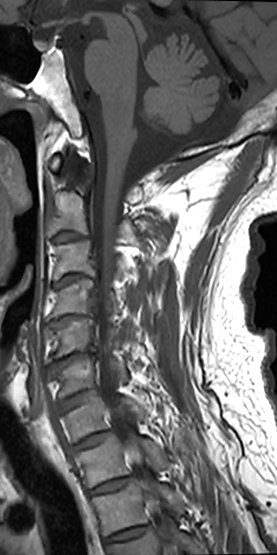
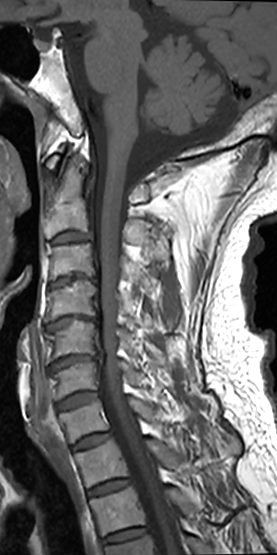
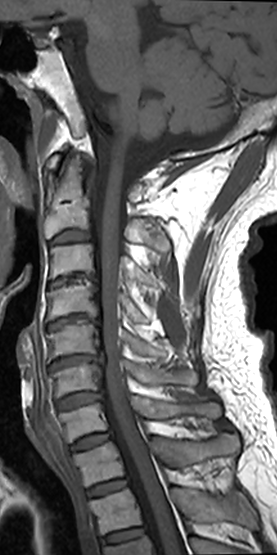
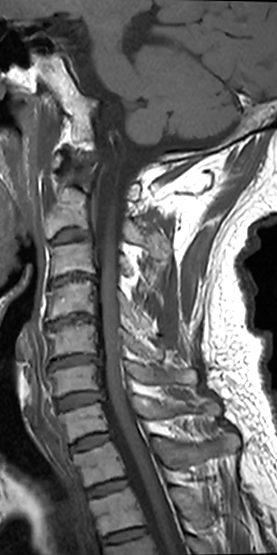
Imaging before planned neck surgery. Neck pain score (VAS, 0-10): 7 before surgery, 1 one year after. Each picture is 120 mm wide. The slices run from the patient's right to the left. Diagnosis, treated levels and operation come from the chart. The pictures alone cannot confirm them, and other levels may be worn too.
- This is a sagittal T1-weighted MRI of the neck.
- The patient has spondylosis of the cervical spine.
- One disc level was treated: C4-5.
- Treatment: anterior discectomy and fusion, C4-5.